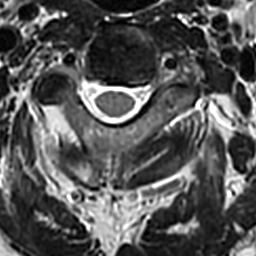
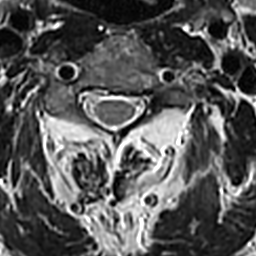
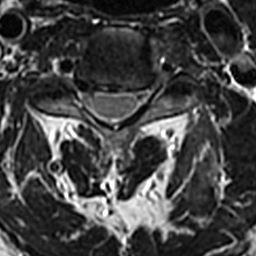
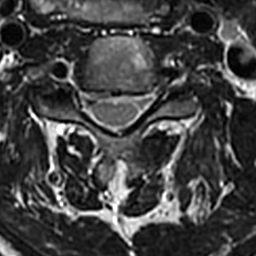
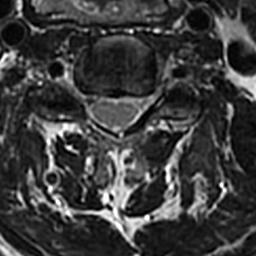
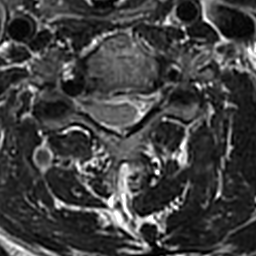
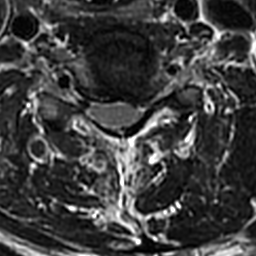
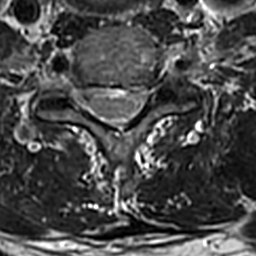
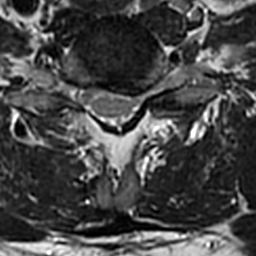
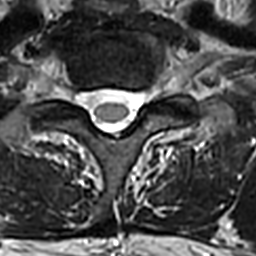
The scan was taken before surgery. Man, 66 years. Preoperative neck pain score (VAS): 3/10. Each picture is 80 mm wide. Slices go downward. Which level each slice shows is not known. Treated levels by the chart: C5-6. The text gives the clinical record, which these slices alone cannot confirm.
{"study": "axial T2-weighted MRI", "clinical_diagnosis": "cervical spondylosis", "operation": "anterior discectomy and fusion"}